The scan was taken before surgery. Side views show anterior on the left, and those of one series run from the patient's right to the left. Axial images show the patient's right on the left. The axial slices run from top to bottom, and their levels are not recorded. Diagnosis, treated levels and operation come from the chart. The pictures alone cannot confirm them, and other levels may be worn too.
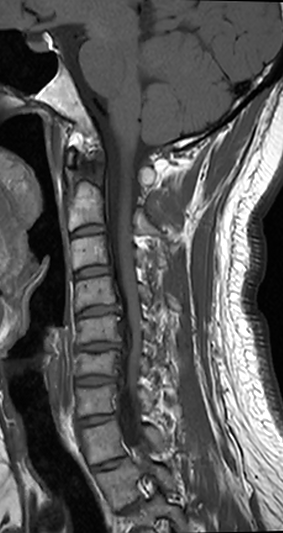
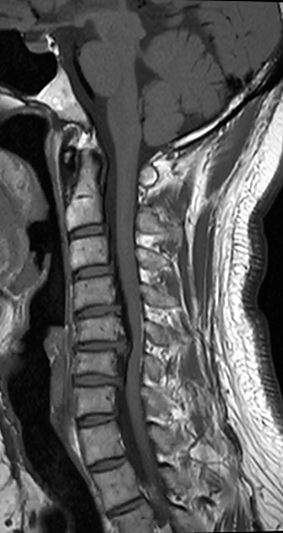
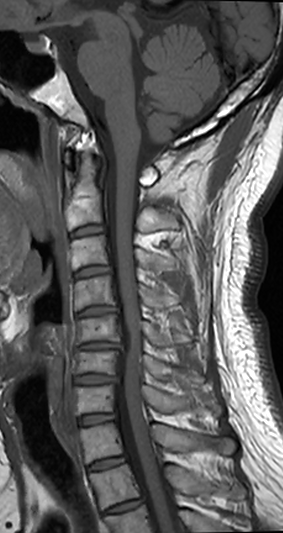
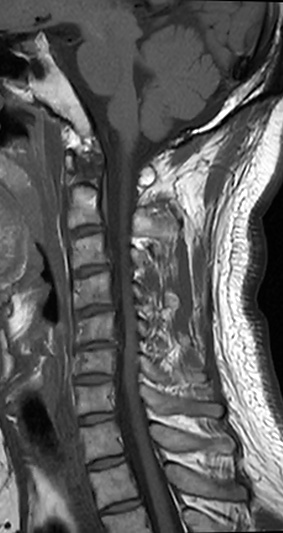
Images 1 to 4: T1-weighted MRI in the sagittal plane.
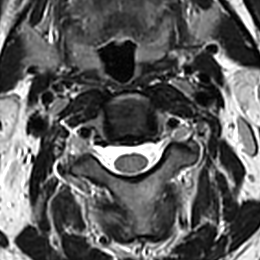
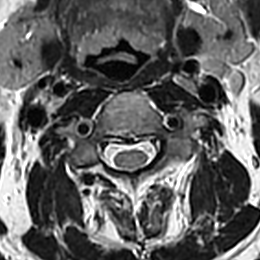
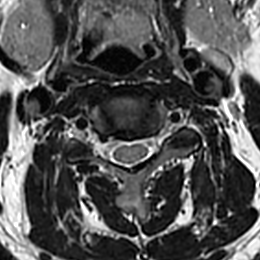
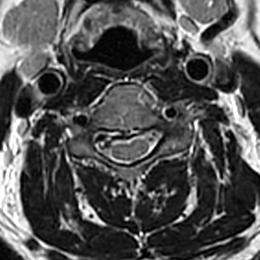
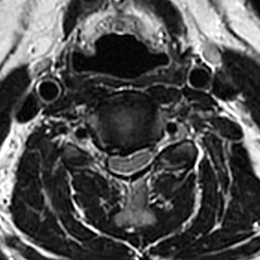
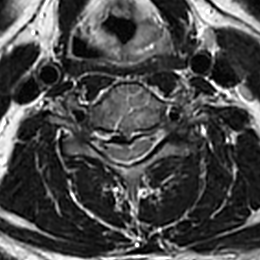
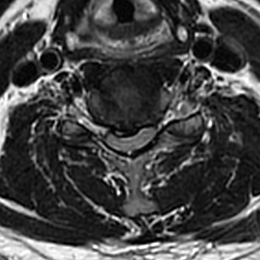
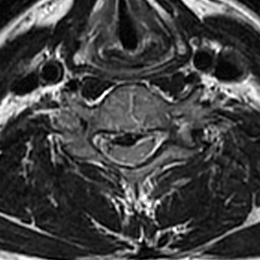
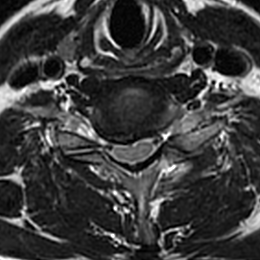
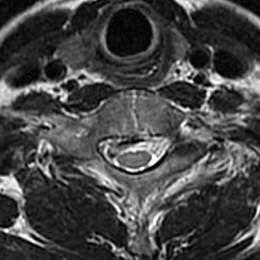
Images 5 to 14: T2-weighted MRI in the axial plane.
The clinical diagnosis was mixed cervical spondylotic myelopathy and radiculopathy. Three disc levels were treated: C4-C5, C5-C6 and C6-C7.